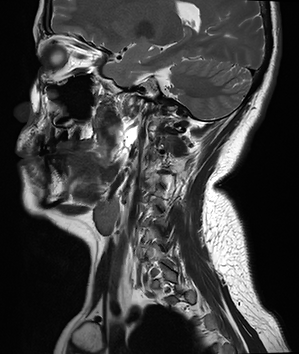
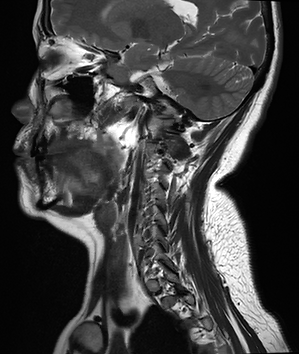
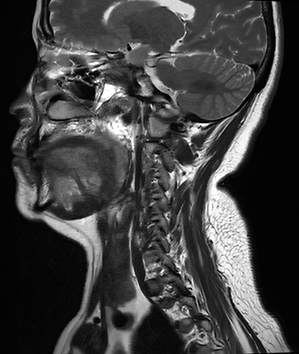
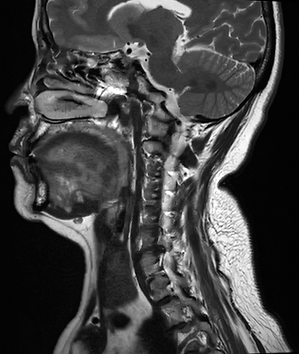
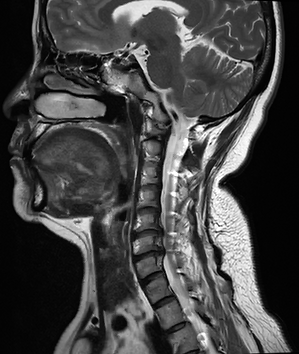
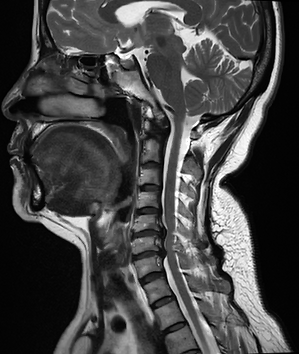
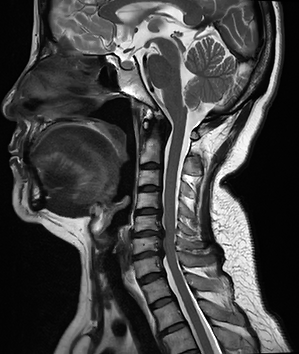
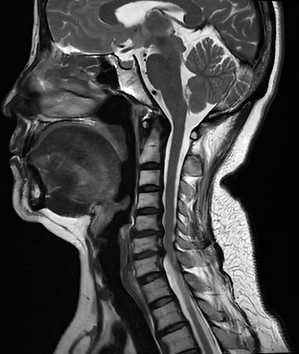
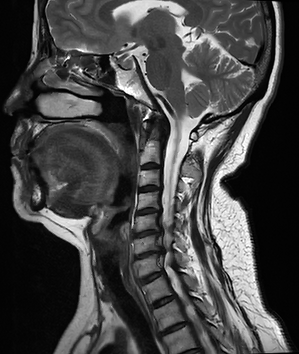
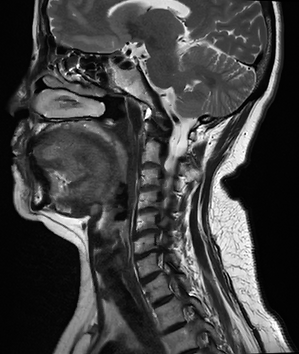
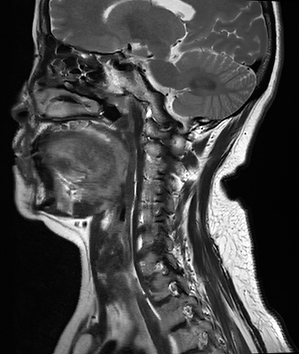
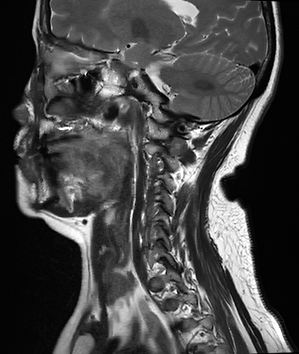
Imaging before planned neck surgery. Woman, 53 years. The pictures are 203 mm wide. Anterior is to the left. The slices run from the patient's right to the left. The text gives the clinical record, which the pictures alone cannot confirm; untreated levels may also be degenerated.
- Cervical spine, sagittal T2-weighted MRI.
- The patient has cervical spondylosis.
- The levels chosen for surgery are C5-6 and C6-7.